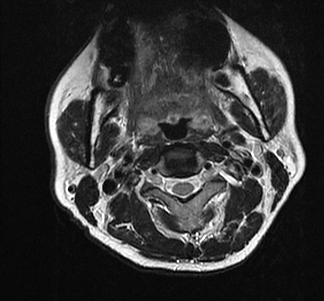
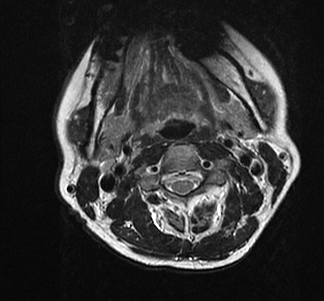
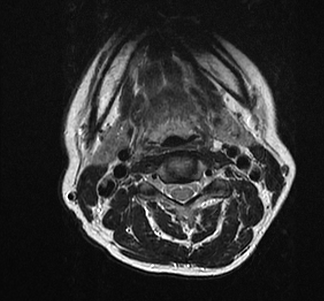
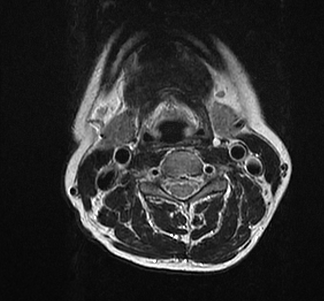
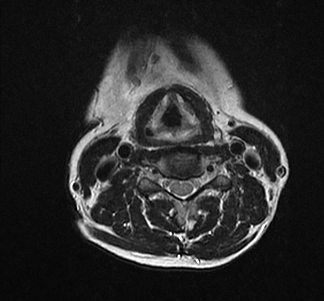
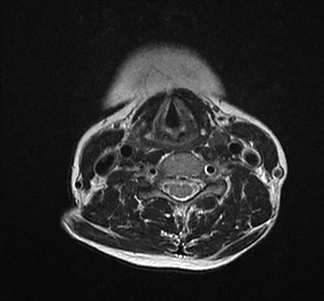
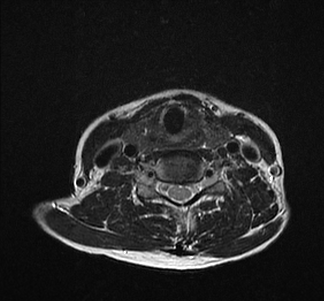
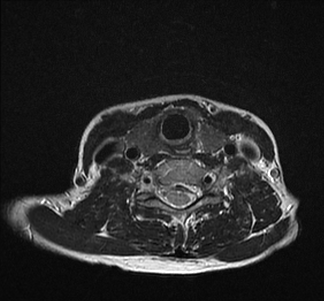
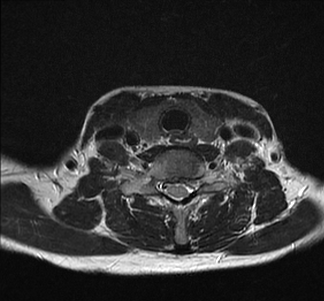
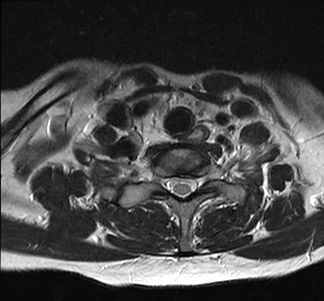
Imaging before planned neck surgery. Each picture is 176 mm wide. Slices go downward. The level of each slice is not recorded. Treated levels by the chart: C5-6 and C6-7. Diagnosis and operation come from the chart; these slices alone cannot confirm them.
Study: T2-weighted MRI in the axial plane of the cervical spine.
The clinical diagnosis was cervical spondylosis.